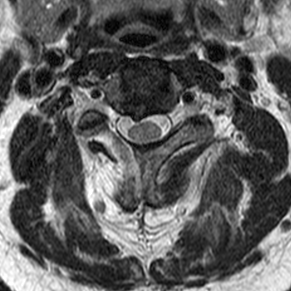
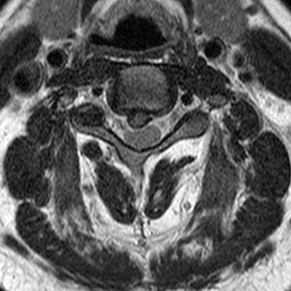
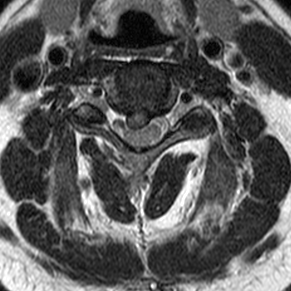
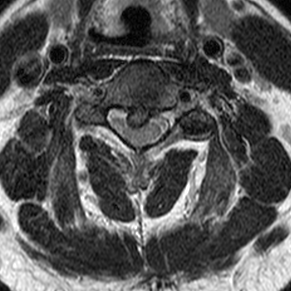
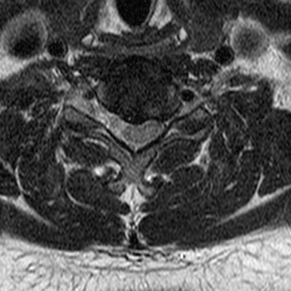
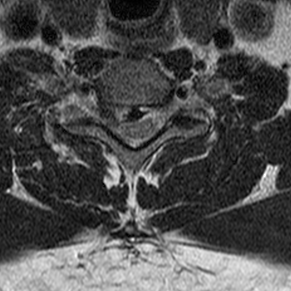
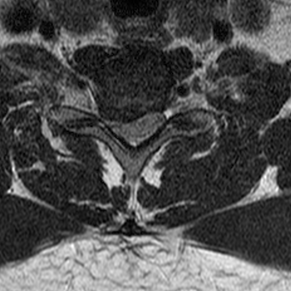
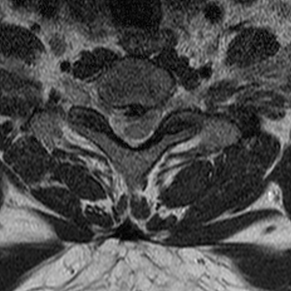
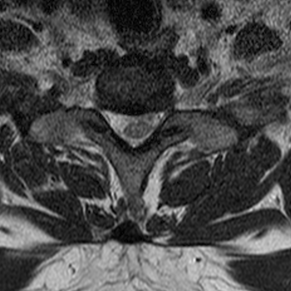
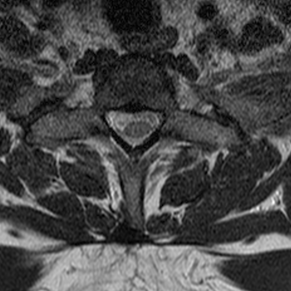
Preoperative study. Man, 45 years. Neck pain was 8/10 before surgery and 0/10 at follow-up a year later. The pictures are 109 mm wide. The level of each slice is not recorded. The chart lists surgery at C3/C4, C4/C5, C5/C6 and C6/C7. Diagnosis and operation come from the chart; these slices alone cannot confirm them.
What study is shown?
Axial T2-weighted MRI of the cervical spine.
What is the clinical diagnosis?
Spondylosis of the cervical spine.
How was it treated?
Surgery was ACDF.